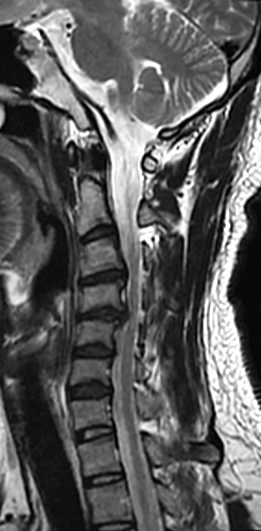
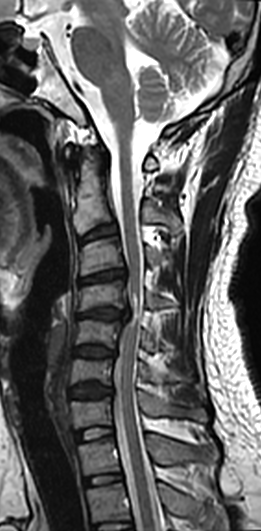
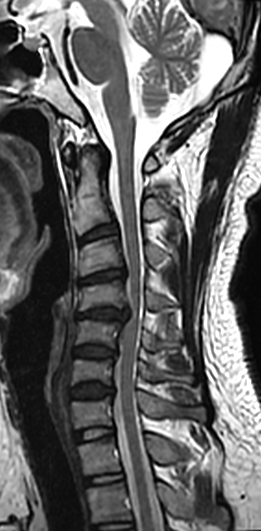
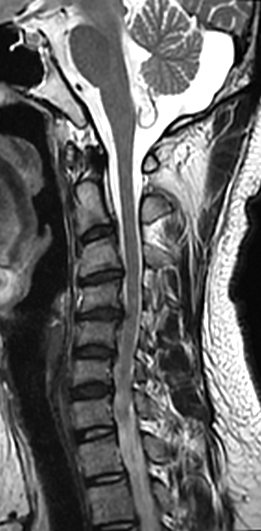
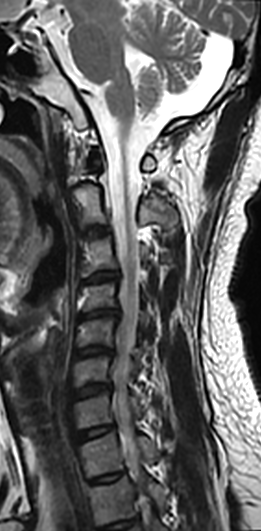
Images 1 to 5: sagittal T2 MRI.
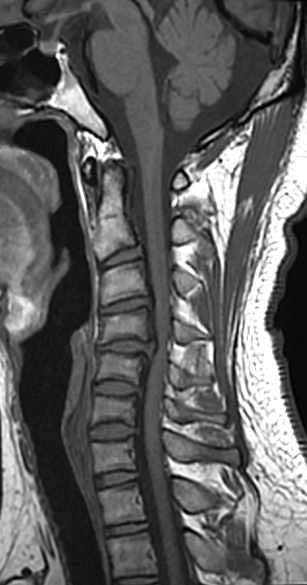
Image 6: sagittal T1 MRI.
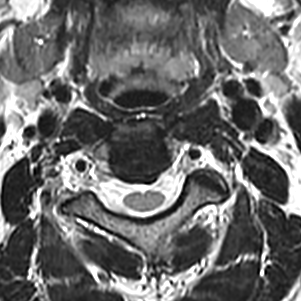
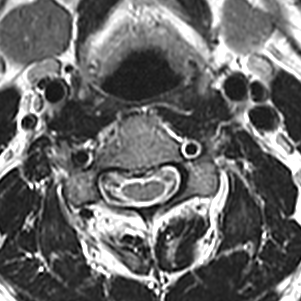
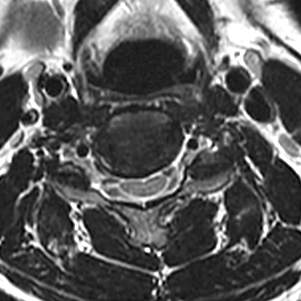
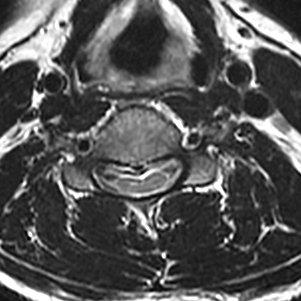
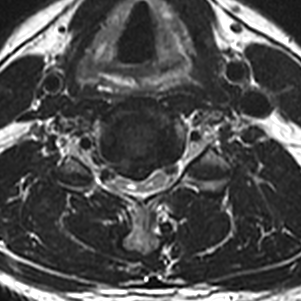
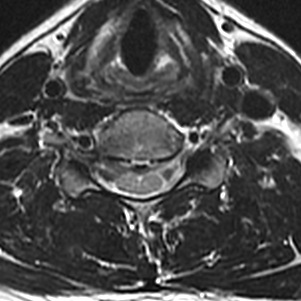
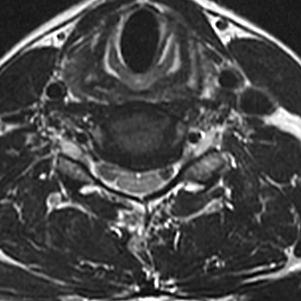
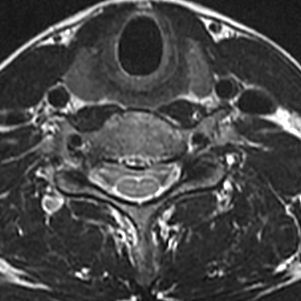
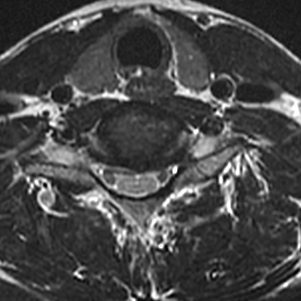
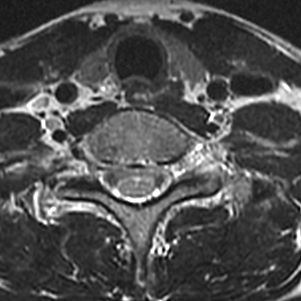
Images 7 to 16: T2-weighted MRI in the axial plane.
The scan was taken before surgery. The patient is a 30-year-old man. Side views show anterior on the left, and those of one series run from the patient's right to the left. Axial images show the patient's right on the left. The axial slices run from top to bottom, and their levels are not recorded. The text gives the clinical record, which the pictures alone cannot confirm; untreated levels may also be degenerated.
Diagnosis: cervical spondylosis. The levels chosen for surgery are C3/C4 and C4/C5.